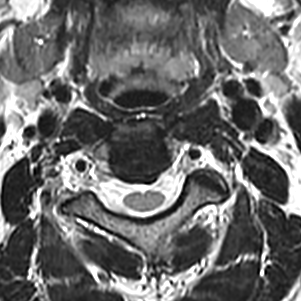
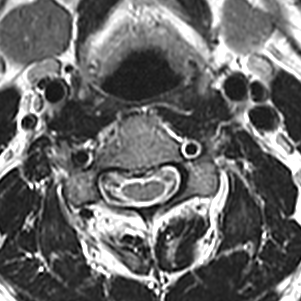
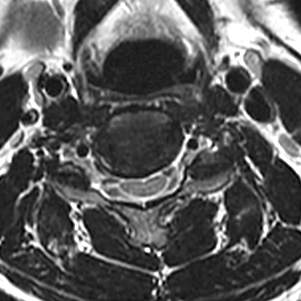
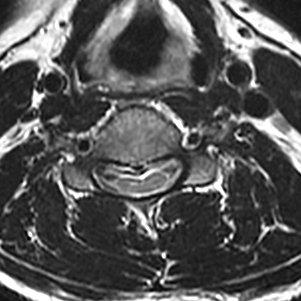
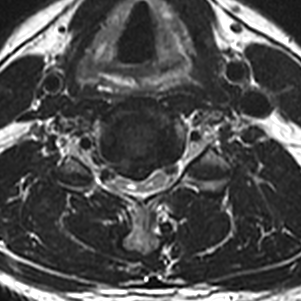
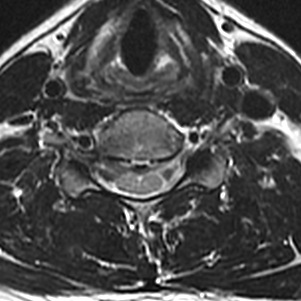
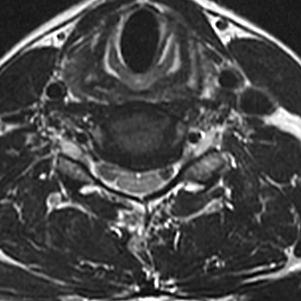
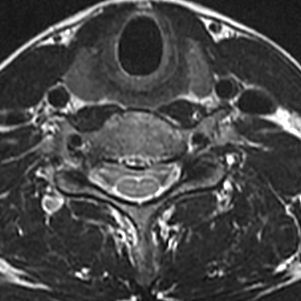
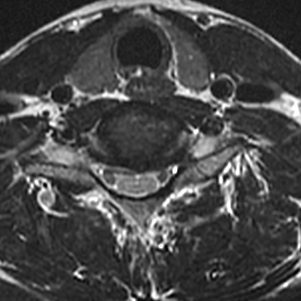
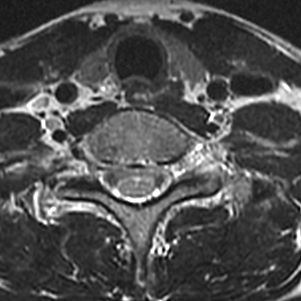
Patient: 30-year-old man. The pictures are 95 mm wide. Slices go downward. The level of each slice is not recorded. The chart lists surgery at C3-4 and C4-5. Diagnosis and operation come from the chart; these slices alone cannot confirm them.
- Cervical spine, transverse T2 MRI.
- The clinical diagnosis was spondylosis of the cervical spine.
- Treatment: anterior discectomy and fusion.